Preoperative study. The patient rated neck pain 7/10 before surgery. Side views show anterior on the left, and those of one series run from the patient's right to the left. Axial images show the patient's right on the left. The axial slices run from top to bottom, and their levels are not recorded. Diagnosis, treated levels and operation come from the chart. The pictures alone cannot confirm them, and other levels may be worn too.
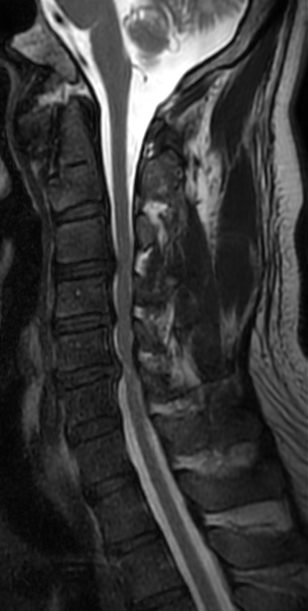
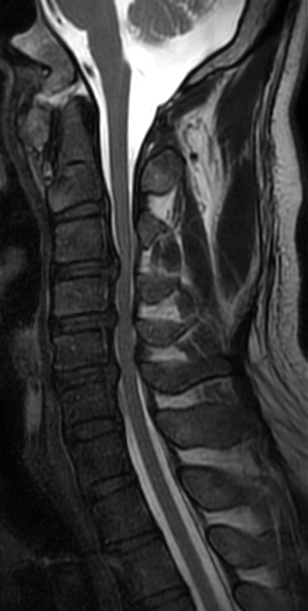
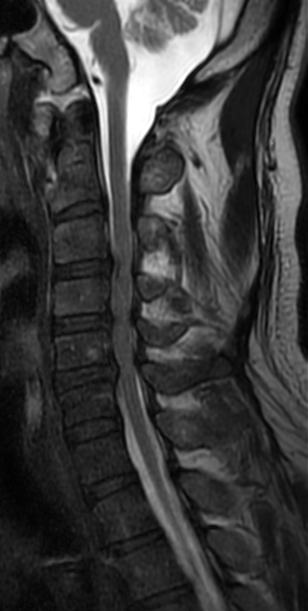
Images 1 to 3: sagittal T2-weighted MRI.
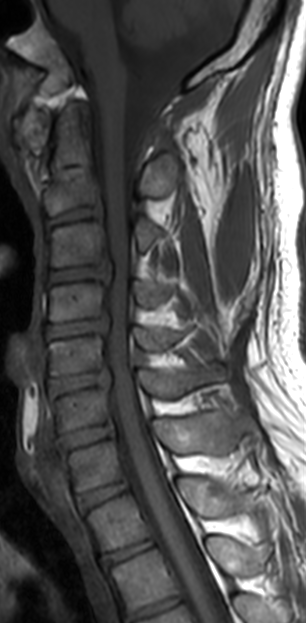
Image 4: sagittal T1-weighted MRI.
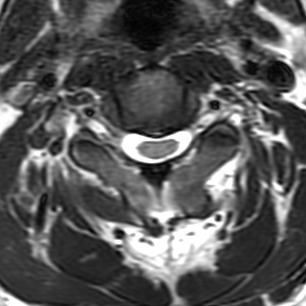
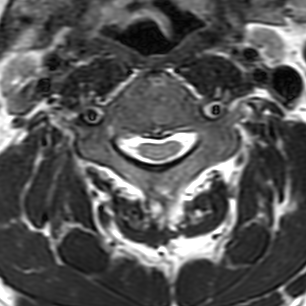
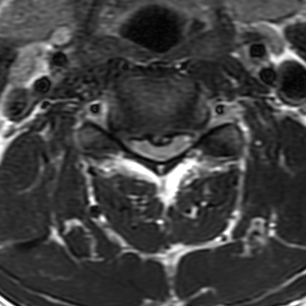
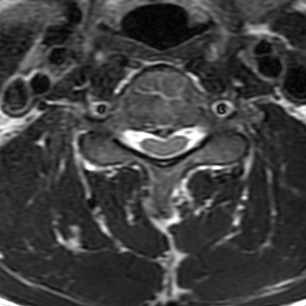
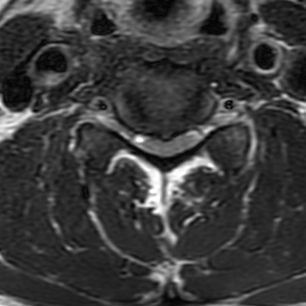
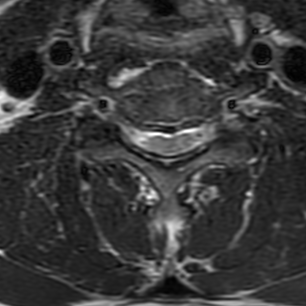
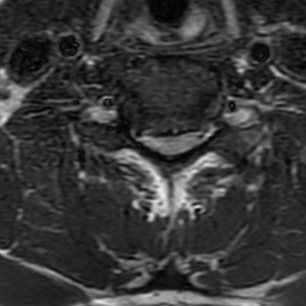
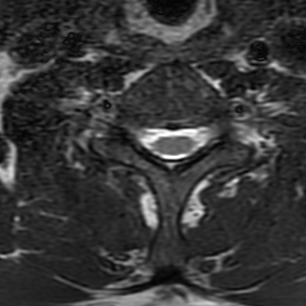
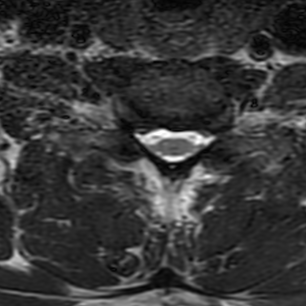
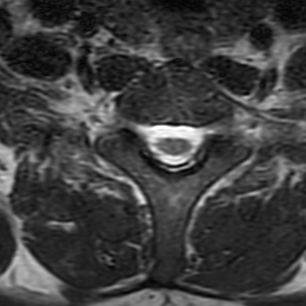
Images 5 to 14: transverse T2 MRI.
- Clinical diagnosis: symptomatic cervical spondylosis.
- Surgery treated C3-C4, C4-C5 and C5-C6.
- The patient went on to anterior cervical discectomy and fusion at C3-C4, C4-C5 and C5-C6.